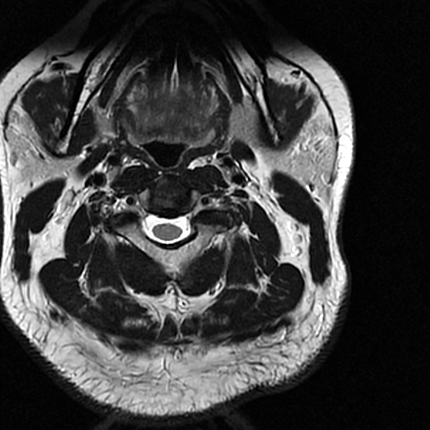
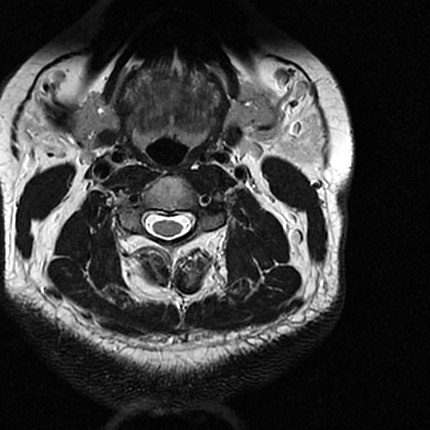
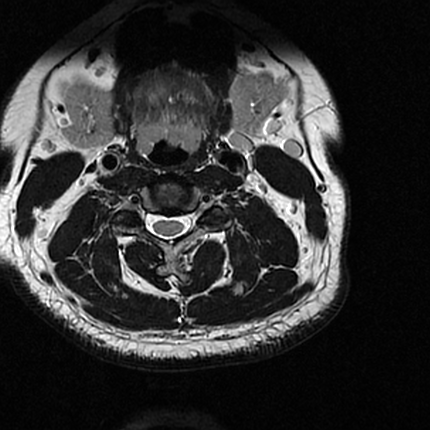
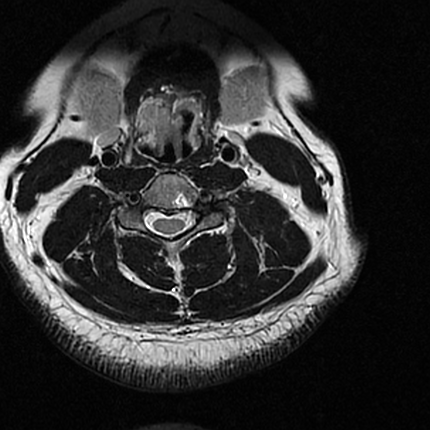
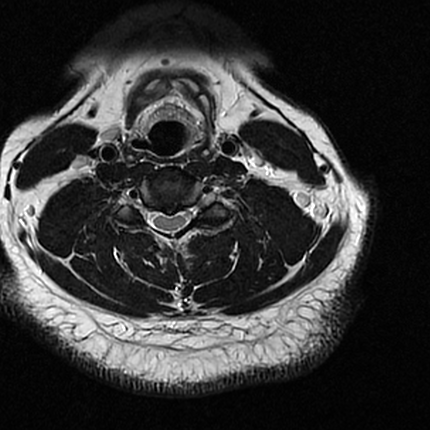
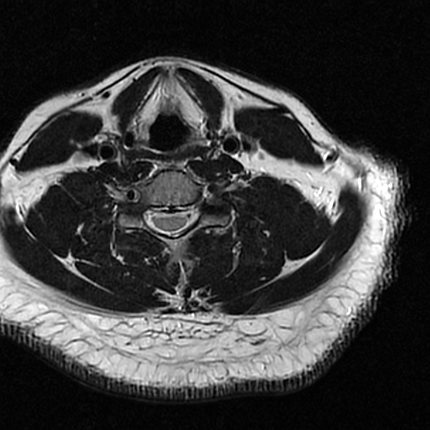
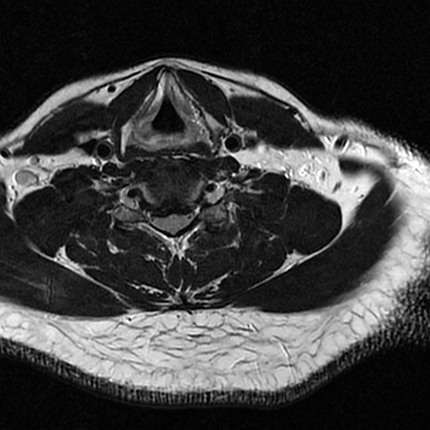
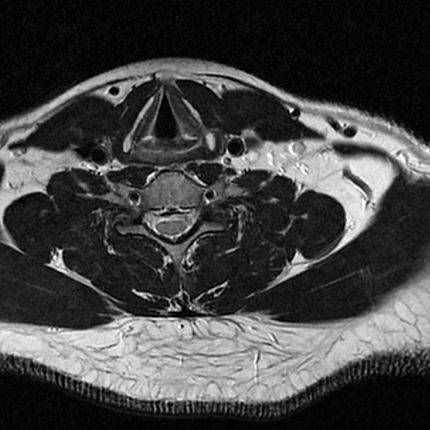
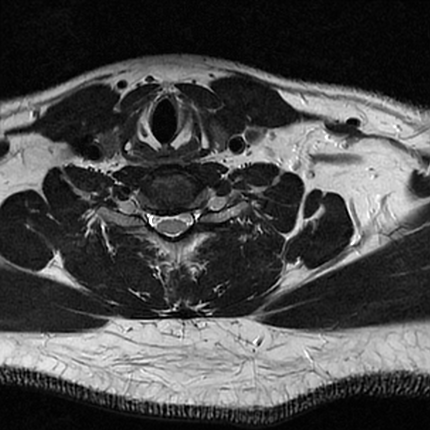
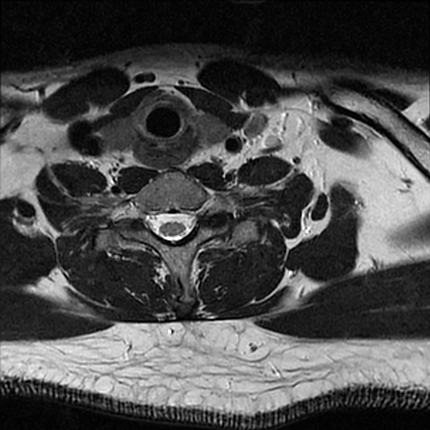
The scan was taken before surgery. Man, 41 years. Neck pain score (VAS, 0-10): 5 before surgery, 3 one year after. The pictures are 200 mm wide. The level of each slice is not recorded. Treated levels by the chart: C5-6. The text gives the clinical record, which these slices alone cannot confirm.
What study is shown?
Cervical spine, T2-weighted MRI in the axial plane.
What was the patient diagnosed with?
Spondylosis of the cervical spine.
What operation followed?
The patient went on to anterior cervical discectomy and fusion (ACDF).